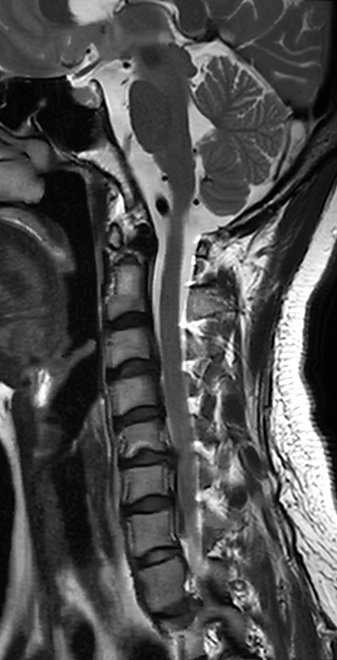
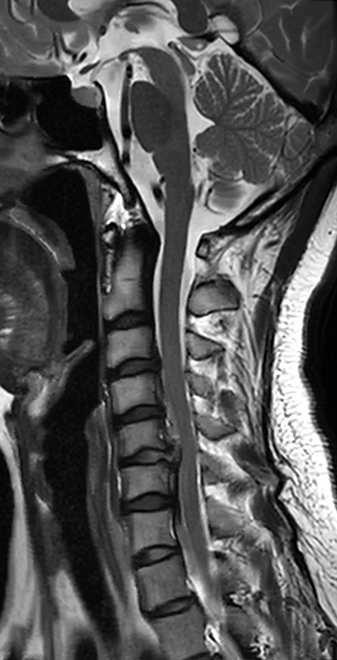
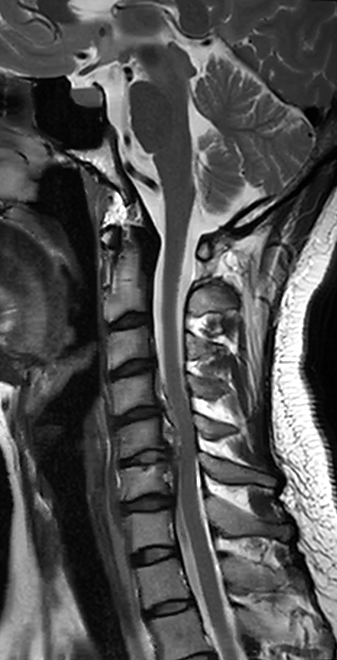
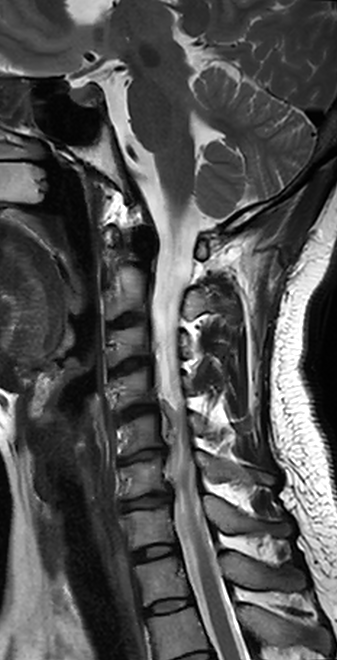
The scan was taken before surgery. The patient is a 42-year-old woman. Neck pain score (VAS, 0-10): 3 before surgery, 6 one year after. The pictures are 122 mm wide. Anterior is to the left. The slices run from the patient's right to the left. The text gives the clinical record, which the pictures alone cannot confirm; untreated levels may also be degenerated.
T2-weighted MRI in the sagittal plane of the cervical spine. Diagnosis: spondylosis of the cervical spine. The treated levels are C4-5 and C5-6. Treatment: anterior corpectomy and fusion of C5 (C4-5 and C5-6).